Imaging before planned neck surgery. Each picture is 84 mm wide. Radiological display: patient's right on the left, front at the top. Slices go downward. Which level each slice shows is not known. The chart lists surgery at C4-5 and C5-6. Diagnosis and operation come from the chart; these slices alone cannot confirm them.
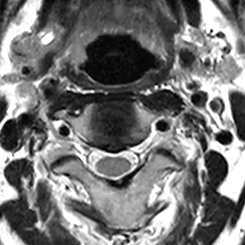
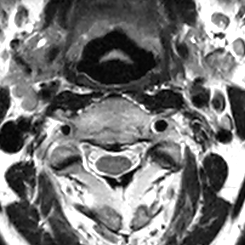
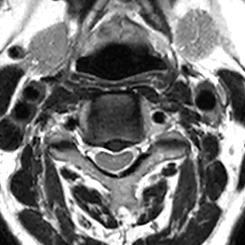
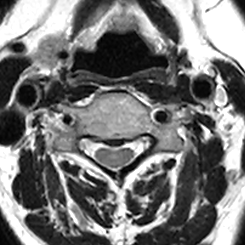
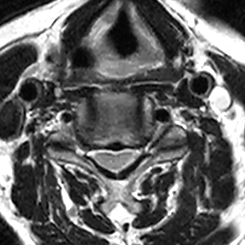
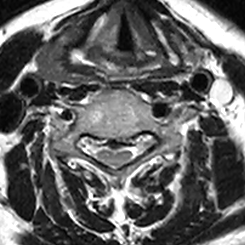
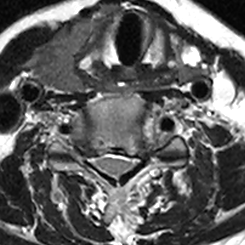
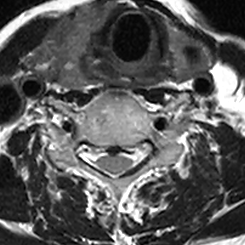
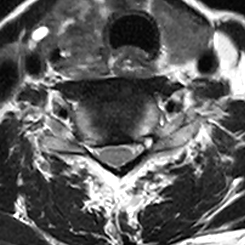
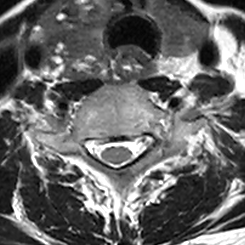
This is a transverse T2 MRI of the neck. Clinical diagnosis: symptomatic cervical spondylosis. Surgery was anterior cervical discectomy and fusion.